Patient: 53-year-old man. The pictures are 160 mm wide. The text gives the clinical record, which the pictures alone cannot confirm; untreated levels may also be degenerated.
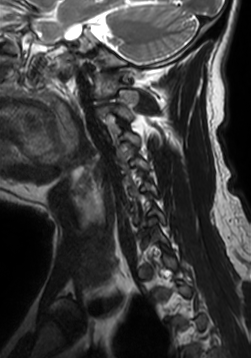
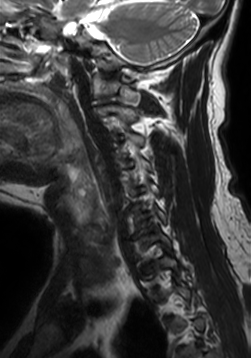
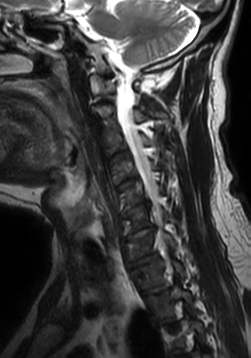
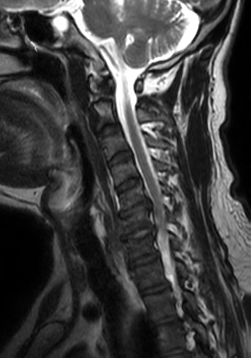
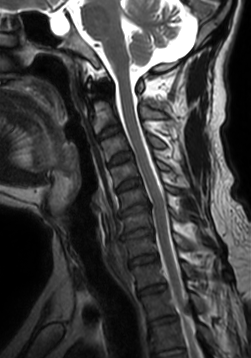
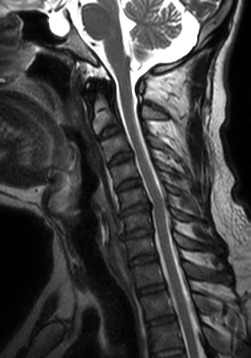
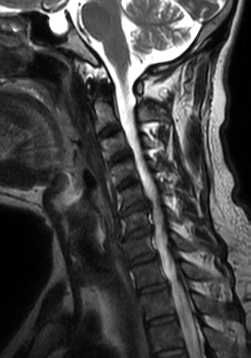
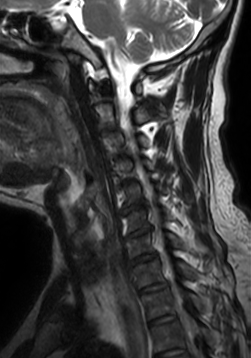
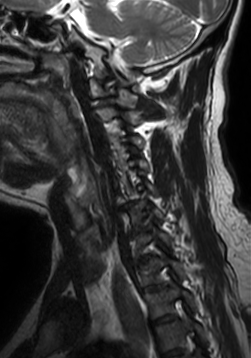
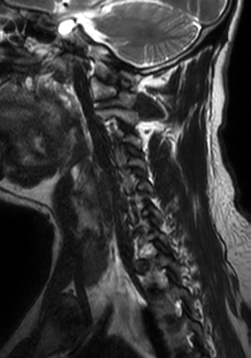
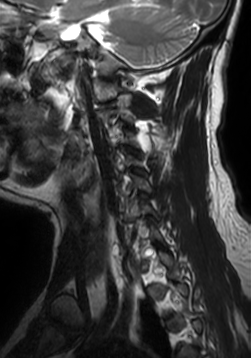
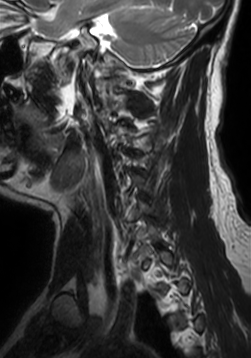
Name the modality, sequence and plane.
Cervical spine, T2-weighted MRI in the sagittal plane.
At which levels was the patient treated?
C5/C6 and C6/C7.
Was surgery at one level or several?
Two levels.
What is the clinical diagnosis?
Cervical spondylosis.
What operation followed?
Surgery was anterior discectomy and fusion at C5/C6 and C6/C7.